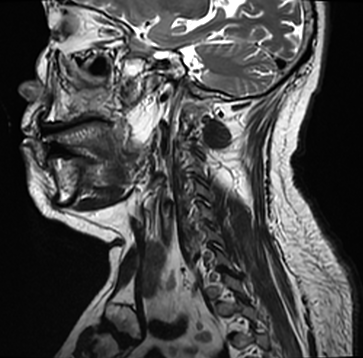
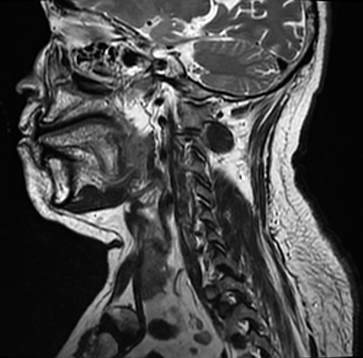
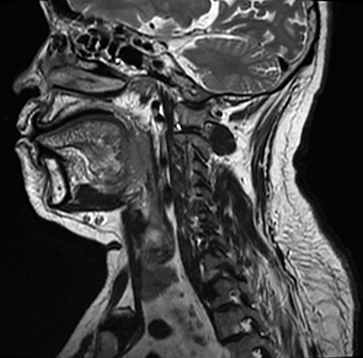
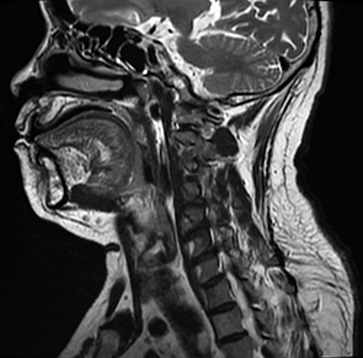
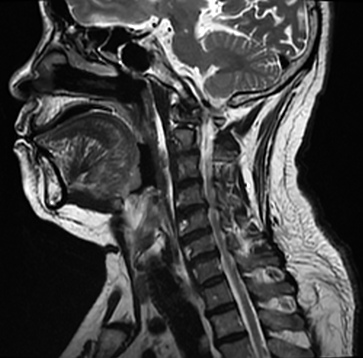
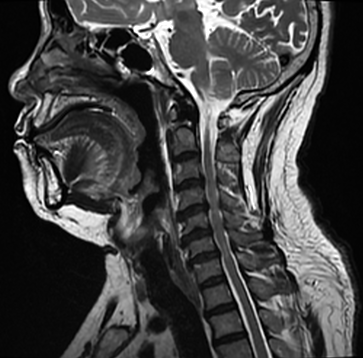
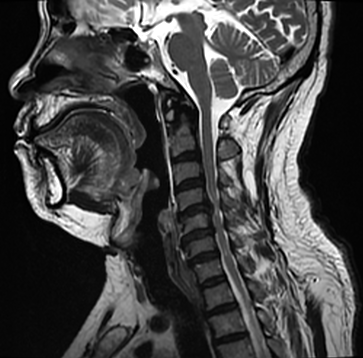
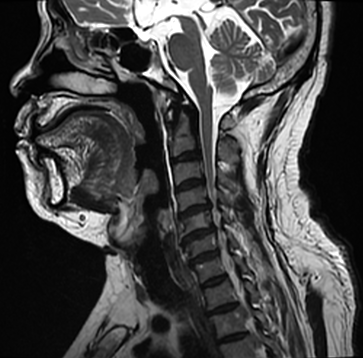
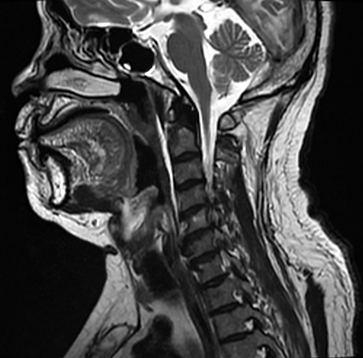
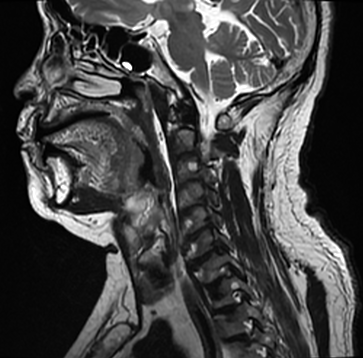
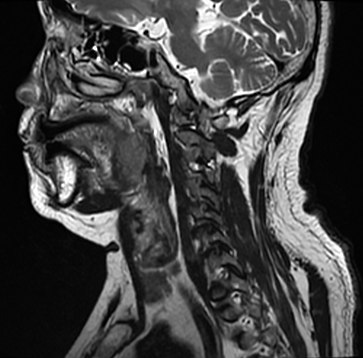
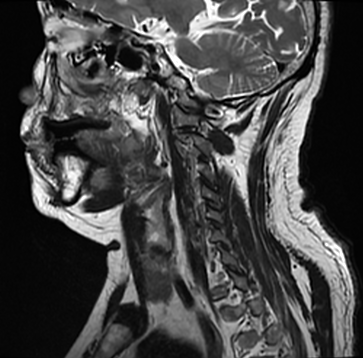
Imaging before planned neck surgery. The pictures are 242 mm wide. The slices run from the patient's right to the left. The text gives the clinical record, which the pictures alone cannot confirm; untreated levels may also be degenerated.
Study: This is a sagittal T2-weighted MRI of the neck.
Diagnosis: cervical spondylosis. Surgery treated C4-C5 and C5-C6. Treatment: ACCF of C5 (C4-C5 and C5-C6).